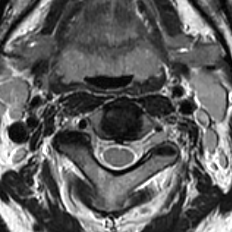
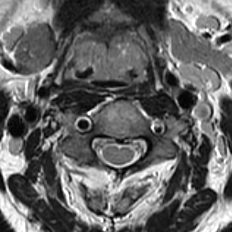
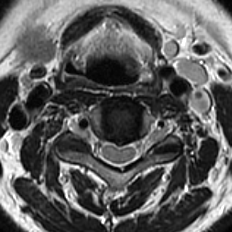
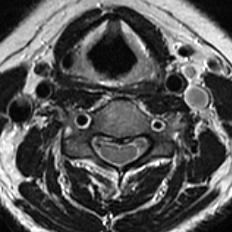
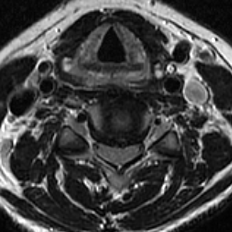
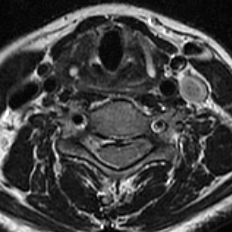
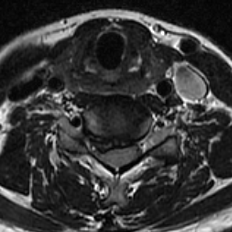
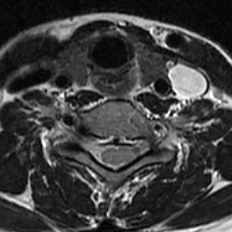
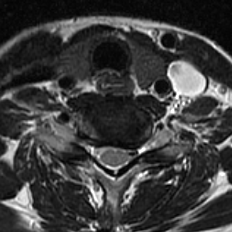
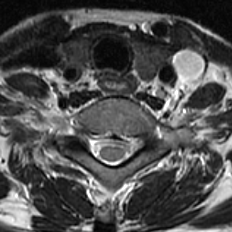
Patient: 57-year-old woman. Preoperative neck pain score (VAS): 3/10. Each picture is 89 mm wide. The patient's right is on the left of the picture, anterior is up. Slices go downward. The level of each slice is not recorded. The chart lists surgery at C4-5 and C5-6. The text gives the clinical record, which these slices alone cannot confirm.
- This is a T2-weighted MRI in the axial plane of the neck.
- Diagnosis: cervical spondylosis.
- Surgery was anterior discectomy and fusion.